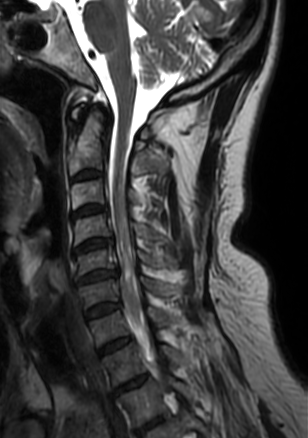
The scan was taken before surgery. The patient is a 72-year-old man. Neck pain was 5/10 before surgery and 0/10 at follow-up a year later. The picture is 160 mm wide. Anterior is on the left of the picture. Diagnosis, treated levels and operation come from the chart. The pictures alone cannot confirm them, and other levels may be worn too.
Study: This is a sagittal T2-weighted MRI of the neck.
The clinical diagnosis was symptomatic cervical spondylosis. One disc level was treated: C5-6.